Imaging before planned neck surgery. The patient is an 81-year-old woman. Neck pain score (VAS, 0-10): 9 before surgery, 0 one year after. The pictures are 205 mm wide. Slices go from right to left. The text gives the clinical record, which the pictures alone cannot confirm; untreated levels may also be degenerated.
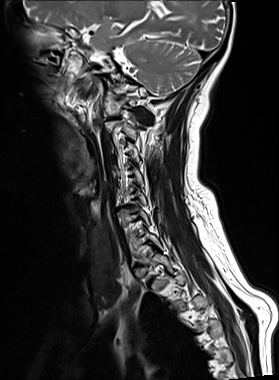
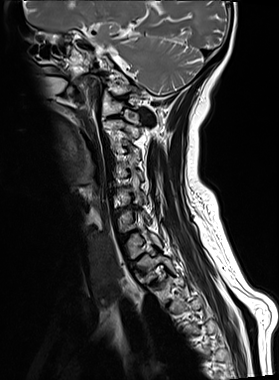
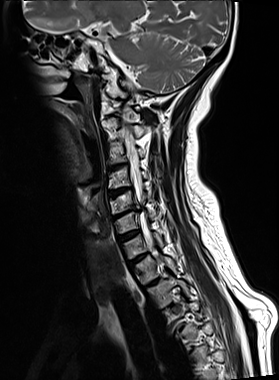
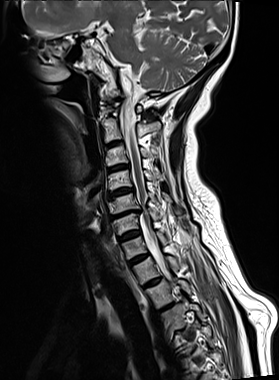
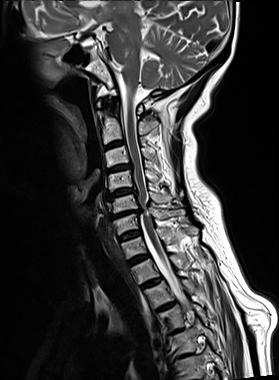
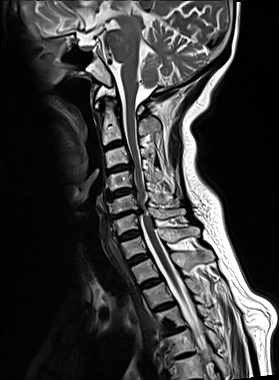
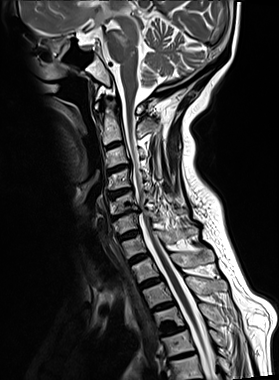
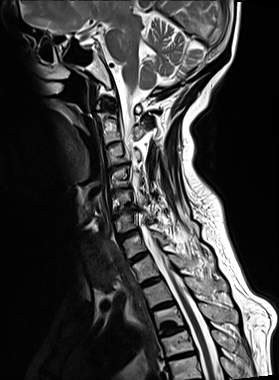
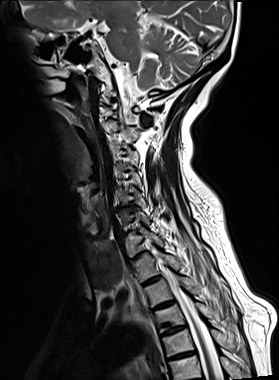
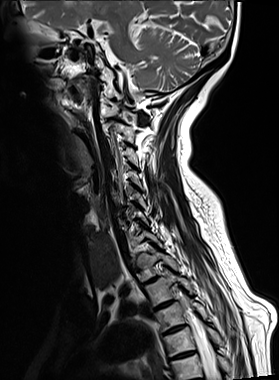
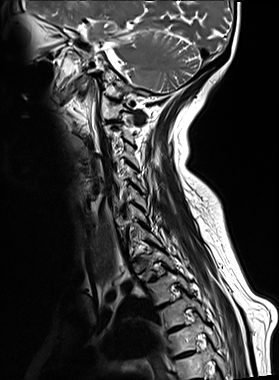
{"study": "sagittal T2 MRI", "clinical_diagnosis": "symptomatic cervical spondylosis", "levels": ["C5-6"], "operation": "ACDF"}